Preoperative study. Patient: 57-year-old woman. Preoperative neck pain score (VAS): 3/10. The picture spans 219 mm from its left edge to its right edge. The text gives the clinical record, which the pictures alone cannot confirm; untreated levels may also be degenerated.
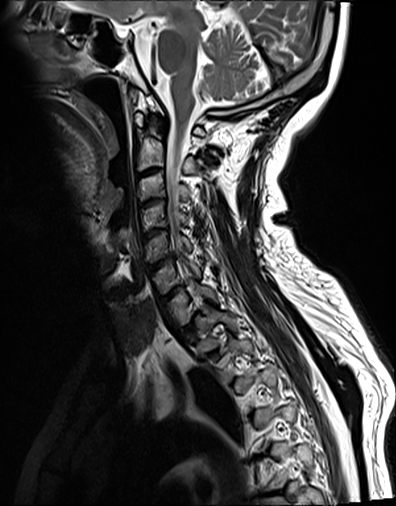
Study: Sagittal T2 MRI of the cervical spine.
The patient has symptomatic cervical spondylosis. Four disc levels were treated: C3-4, C4-5, C5-6 and C6-7. The patient went on to anterior cervical discectomy and fusion (ACDF) at C3-4, C4-5, C5-6 and C6-7.